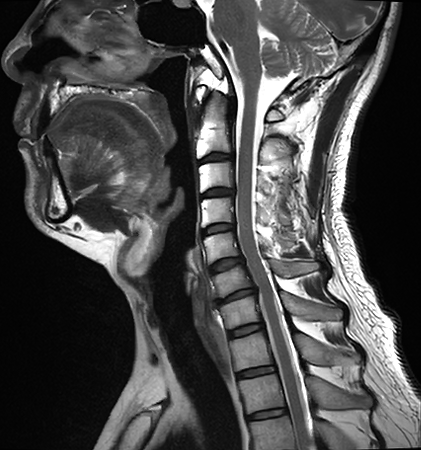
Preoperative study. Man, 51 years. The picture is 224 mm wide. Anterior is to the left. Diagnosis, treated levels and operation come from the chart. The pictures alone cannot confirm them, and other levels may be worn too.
Study: This is a sagittal T2 MRI of the neck.
The patient has spondylosis of the cervical spine. Two disc levels were treated: C5/C6 and C6/C7. Surgery was ACDF at C5/C6 and C6/C7.